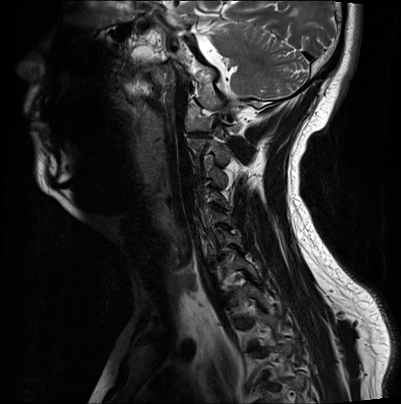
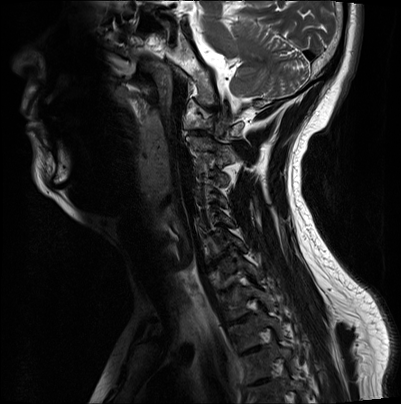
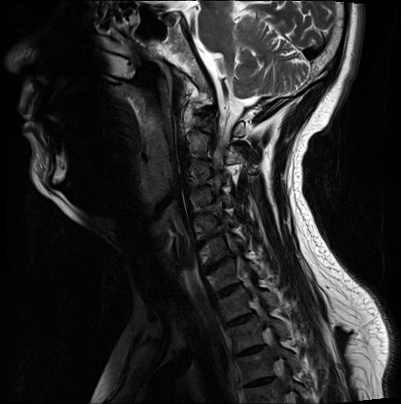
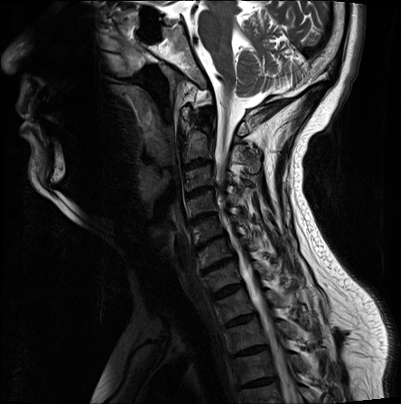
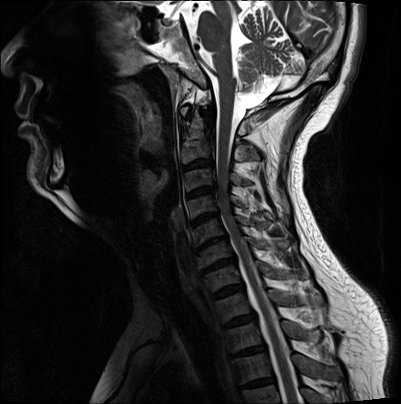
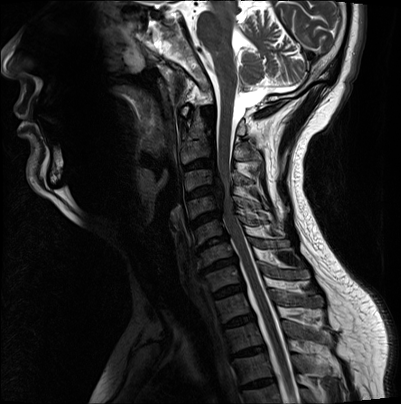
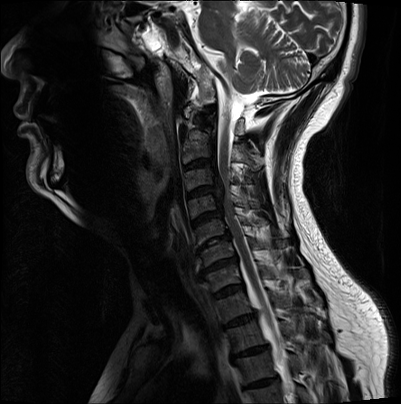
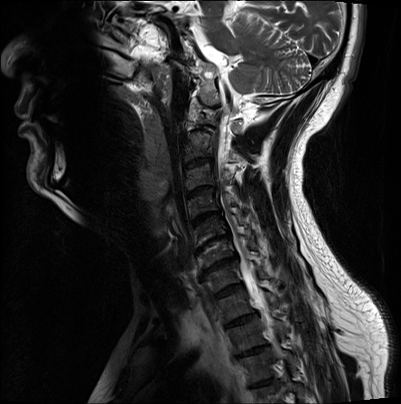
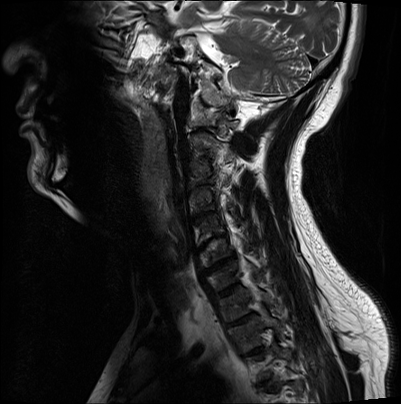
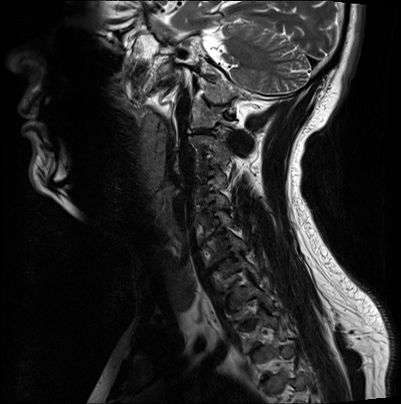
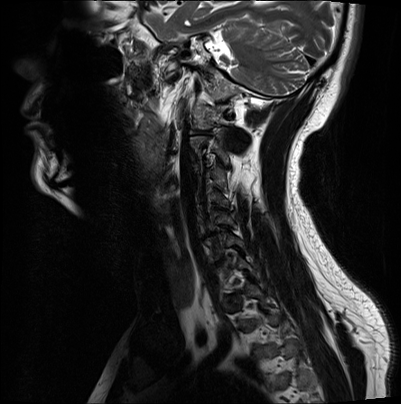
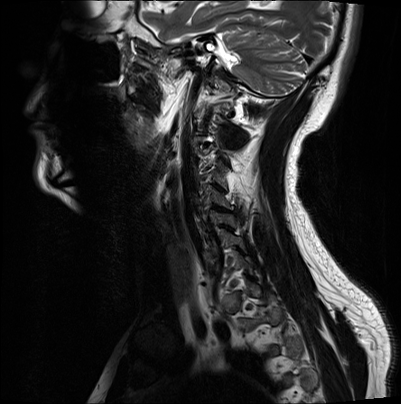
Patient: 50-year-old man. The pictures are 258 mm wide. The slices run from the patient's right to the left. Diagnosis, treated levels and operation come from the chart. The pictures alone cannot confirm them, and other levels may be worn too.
Sagittal T2-weighted MRI of the cervical spine. Clinical diagnosis: cervical spondylosis. The levels chosen for surgery are C4-5, C5-6 and C6-7. Surgery was combined ACDF and ACCF at C4-5, C5-6 and C6-7.